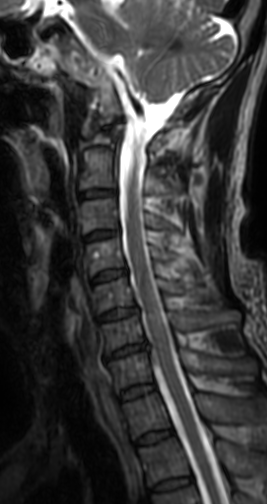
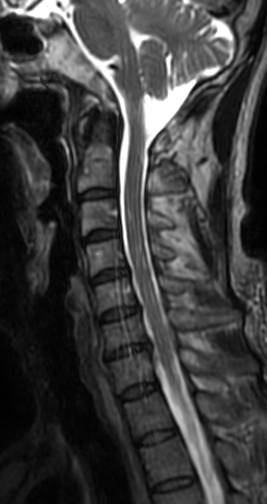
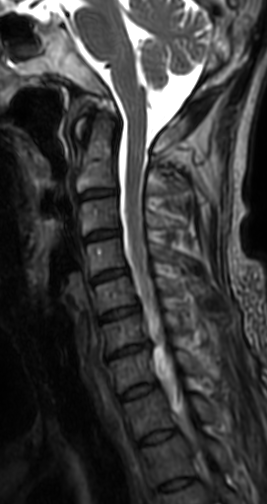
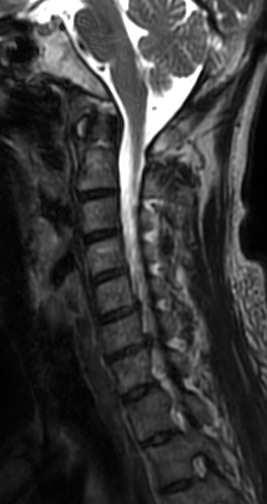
Images 1 to 4: T2-weighted MRI in the sagittal plane.
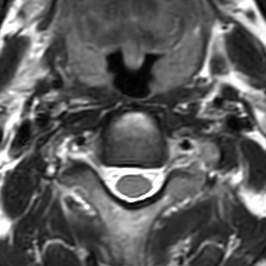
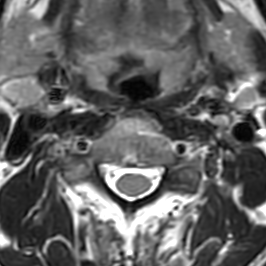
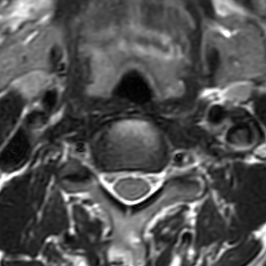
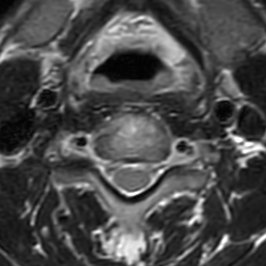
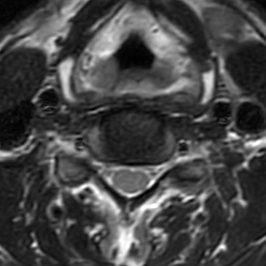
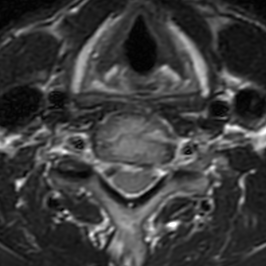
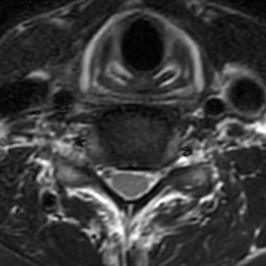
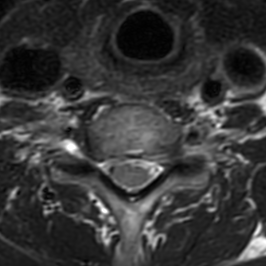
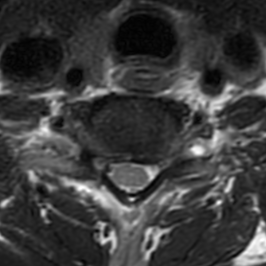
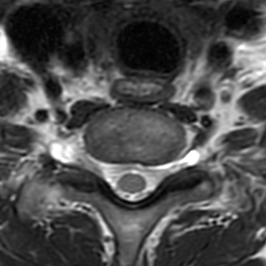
Images 5 to 14: transverse T2 MRI.
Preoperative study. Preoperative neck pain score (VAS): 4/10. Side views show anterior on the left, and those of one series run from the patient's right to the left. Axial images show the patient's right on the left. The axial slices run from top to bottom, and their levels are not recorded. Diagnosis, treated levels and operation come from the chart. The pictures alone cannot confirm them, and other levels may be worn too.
Clinical diagnosis: cervical spondylosis. The levels chosen for surgery are C5-C6 and C6-C7. The patient went on to anterior cervical discectomy and fusion at C5-C6 and C6-C7.